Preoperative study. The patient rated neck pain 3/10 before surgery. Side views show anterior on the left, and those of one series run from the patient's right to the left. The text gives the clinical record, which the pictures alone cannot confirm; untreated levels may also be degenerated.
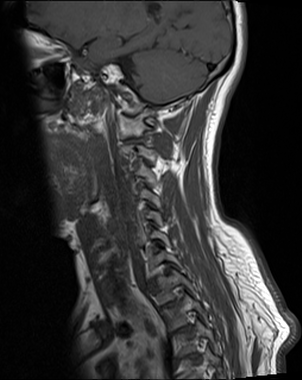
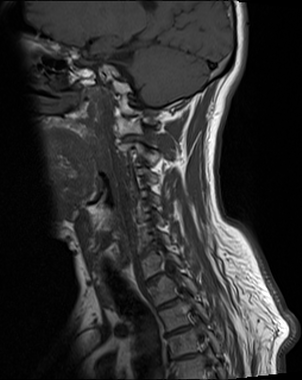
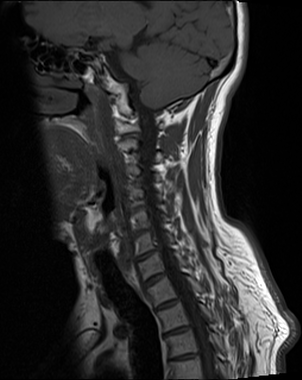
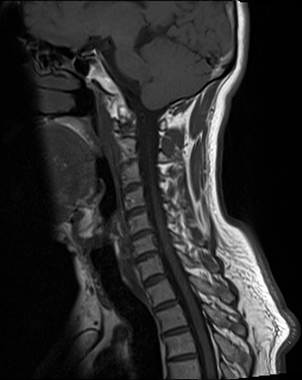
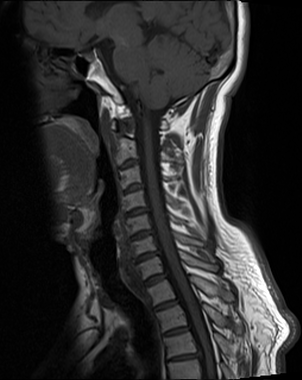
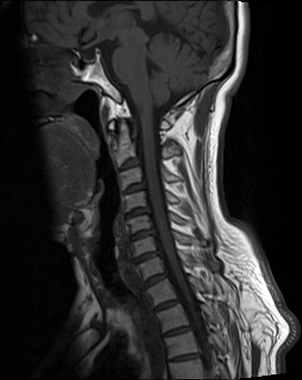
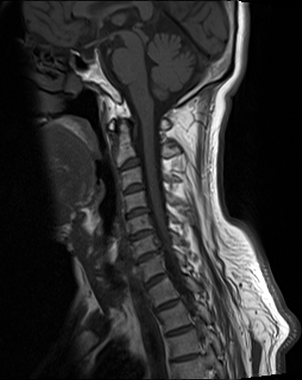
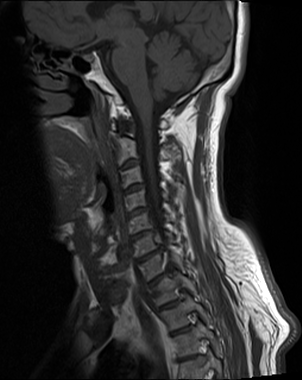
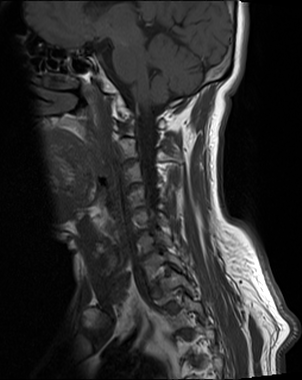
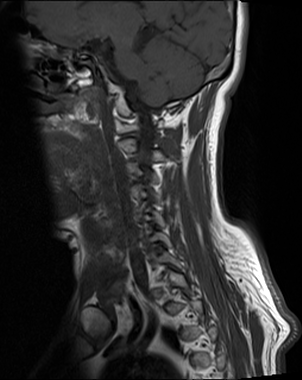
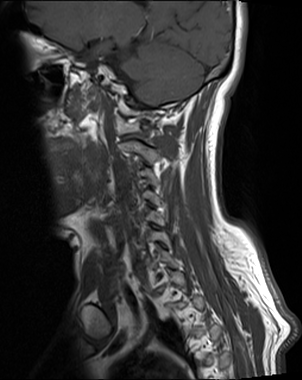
Images 1 to 11: sagittal T1 MRI.
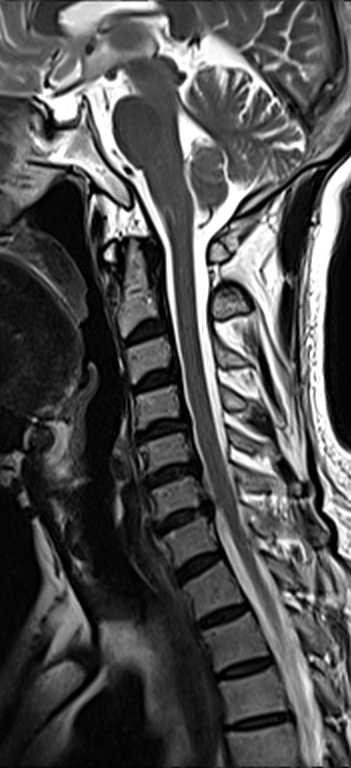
Image 12: sagittal T2 MRI.
{"study": "cervical spine", "clinical_diagnosis": "cervical spondylosis", "levels": ["C5-6", "C6-7"], "operation": "anterior cervical discectomy and fusion"}